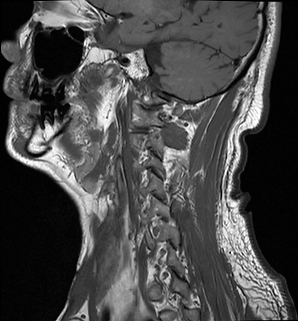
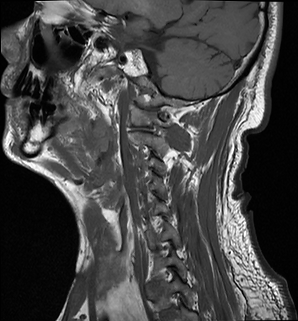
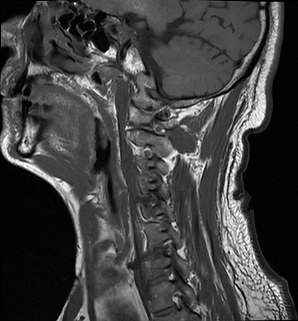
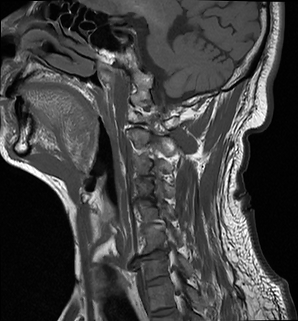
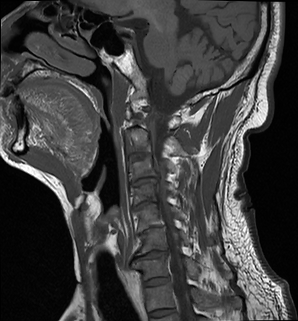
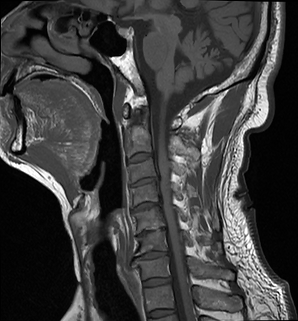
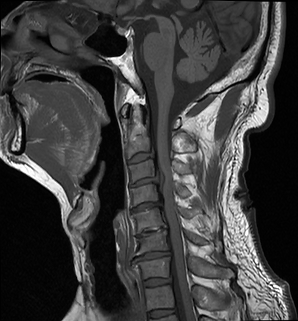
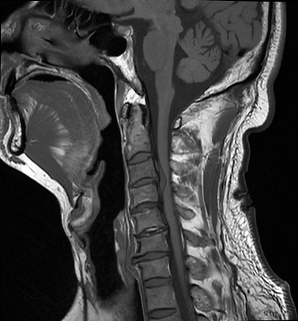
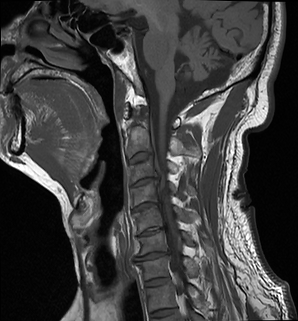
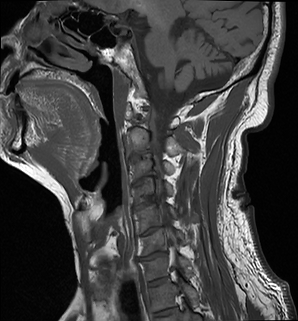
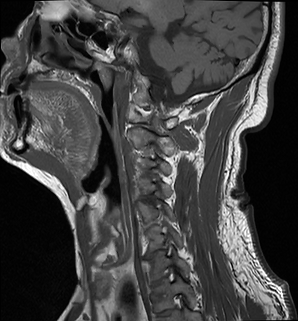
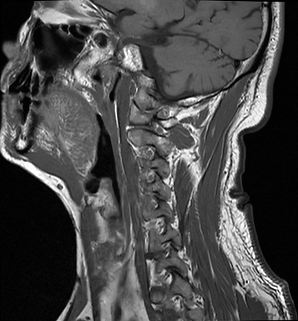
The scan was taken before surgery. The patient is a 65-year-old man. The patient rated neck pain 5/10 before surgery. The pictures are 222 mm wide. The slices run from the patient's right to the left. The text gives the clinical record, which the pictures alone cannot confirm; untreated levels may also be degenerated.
- Cervical spine, sagittal T1-weighted MRI.
- The patient has spondylosis of the cervical spine.
- The treated level is C3/C4.
- Treatment: anterior cervical discectomy and fusion, C3/C4.